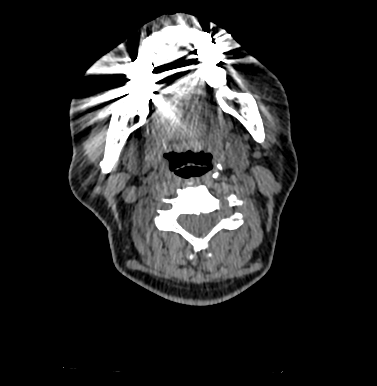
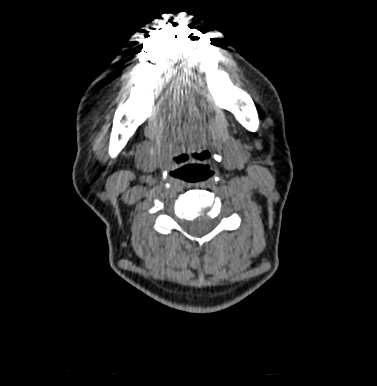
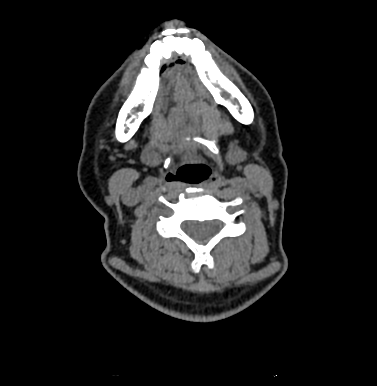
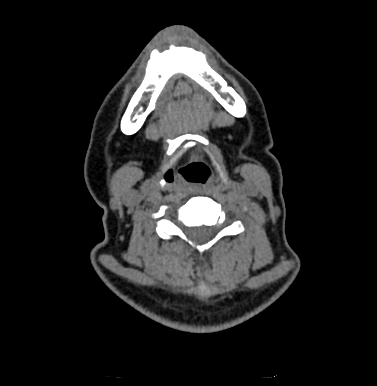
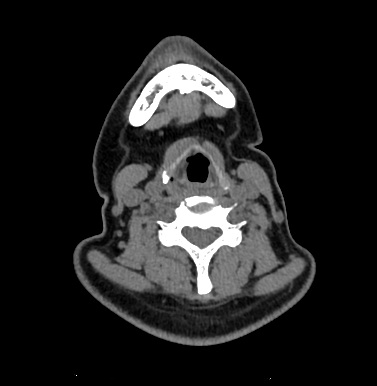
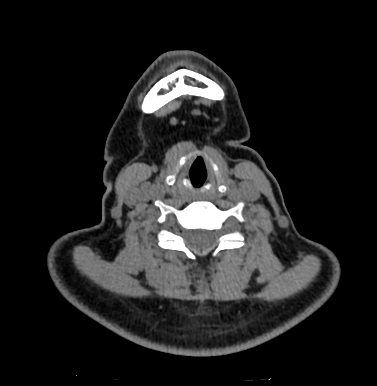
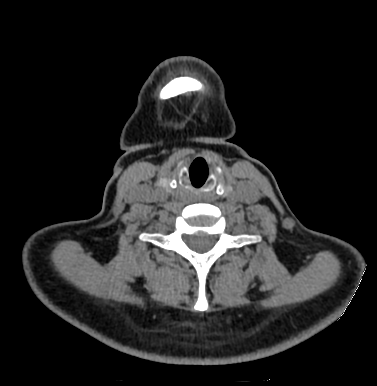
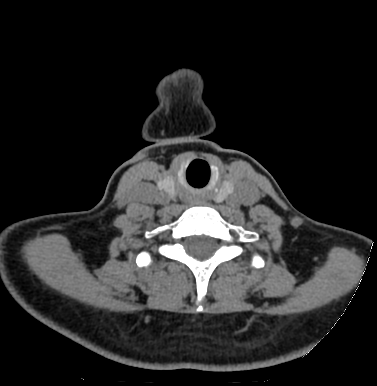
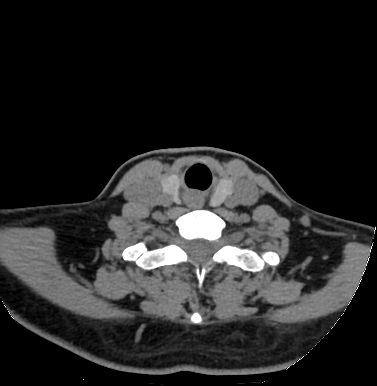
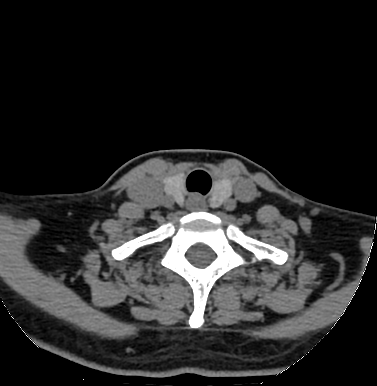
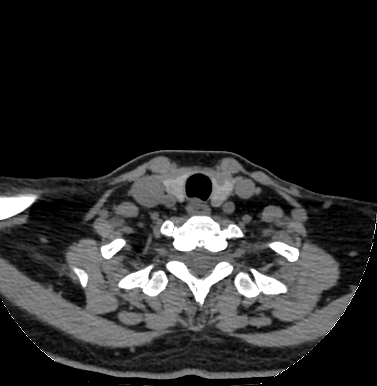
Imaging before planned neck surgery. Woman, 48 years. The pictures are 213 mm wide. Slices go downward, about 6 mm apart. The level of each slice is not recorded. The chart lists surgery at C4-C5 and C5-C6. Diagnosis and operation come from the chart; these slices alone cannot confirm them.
{"study": "axial CT", "clinical_diagnosis": "spondylosis of the cervical spine", "operation": "ACDF"}